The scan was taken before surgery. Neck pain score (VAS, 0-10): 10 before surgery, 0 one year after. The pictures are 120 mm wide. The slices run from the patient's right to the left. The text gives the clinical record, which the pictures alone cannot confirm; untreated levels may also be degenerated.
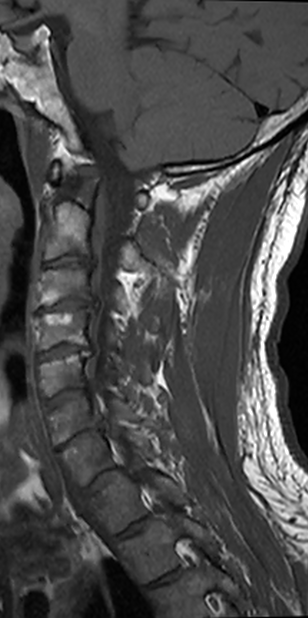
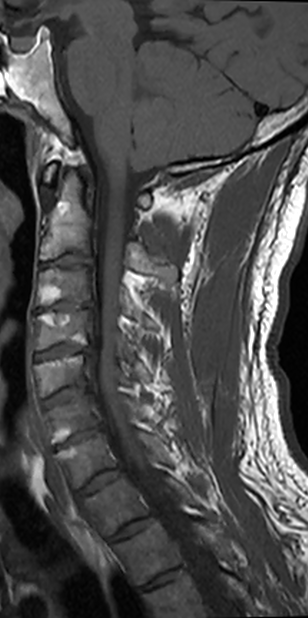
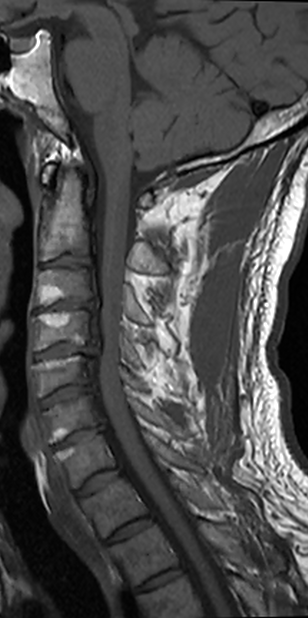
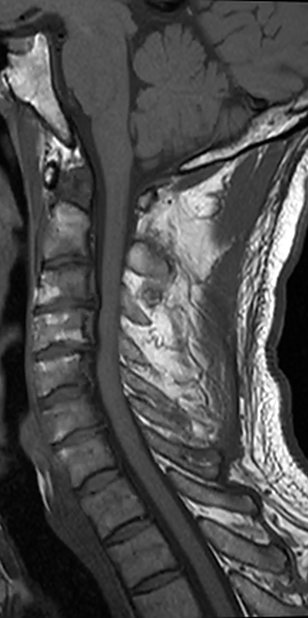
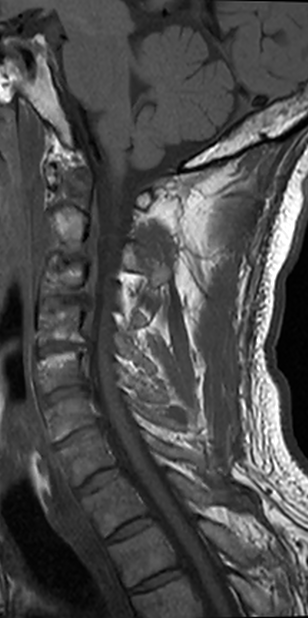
- T1-weighted MRI in the sagittal plane of the cervical spine.
- Clinical diagnosis: spondylosis of the cervical spine.
- Surgery treated C4/C5, C5/C6 and C6/C7.
- Surgery was ACCF at C4/C5, C5/C6 and C6/C7.